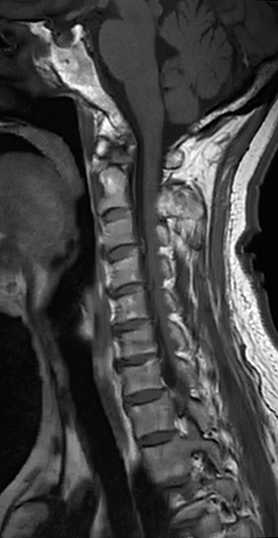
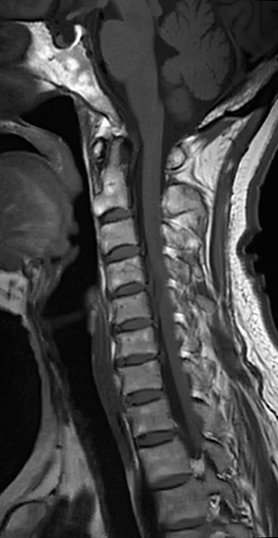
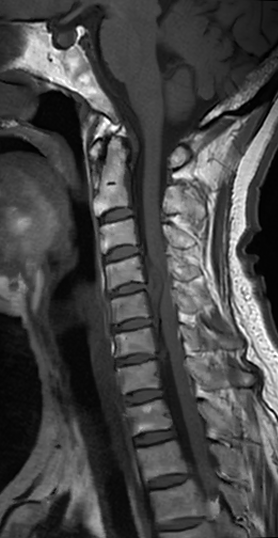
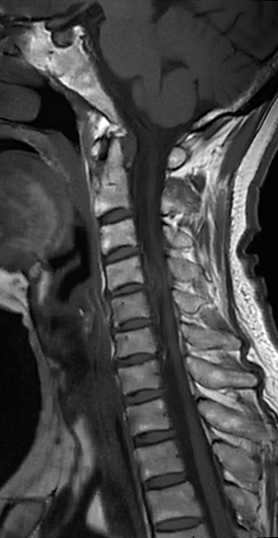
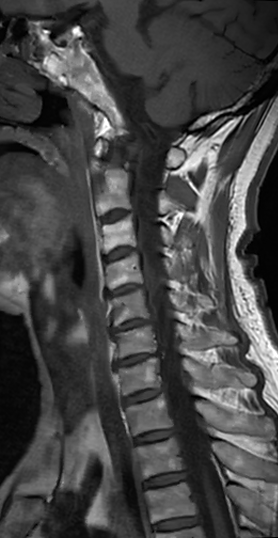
Images 1 to 5: sagittal T1-weighted MRI.
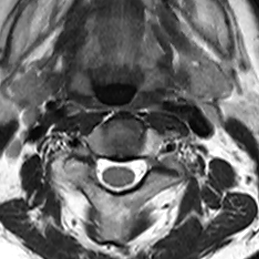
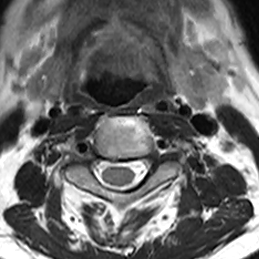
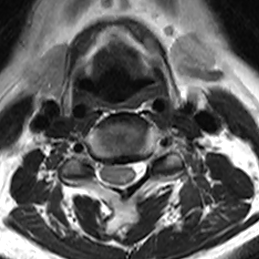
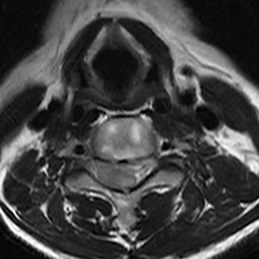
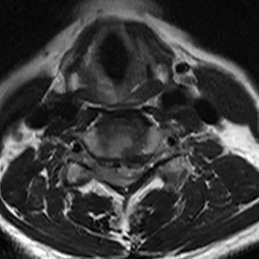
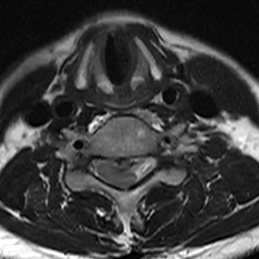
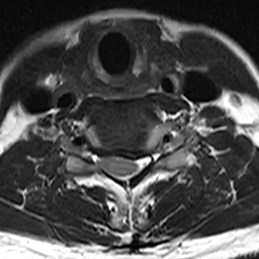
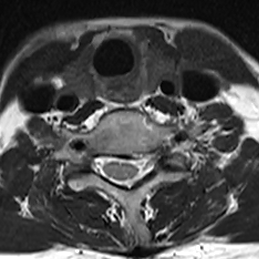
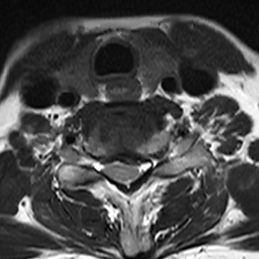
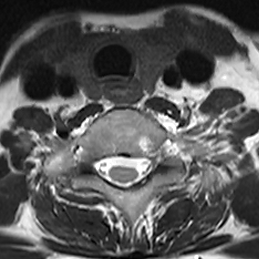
Images 6 to 15: transverse T2 MRI.
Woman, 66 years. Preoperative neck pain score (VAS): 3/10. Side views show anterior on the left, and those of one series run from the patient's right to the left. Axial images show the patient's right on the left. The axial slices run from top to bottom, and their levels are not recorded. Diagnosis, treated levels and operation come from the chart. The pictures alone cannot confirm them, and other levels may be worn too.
Clinical diagnosis: spondylosis of the cervical spine. The level chosen for surgery is C4-5.